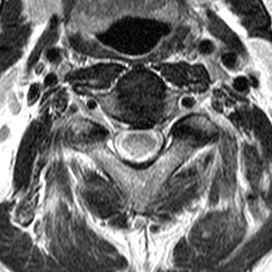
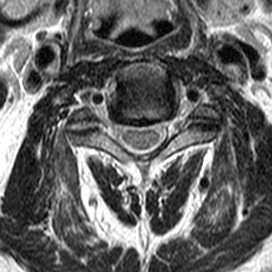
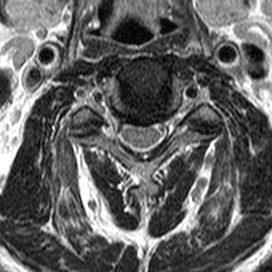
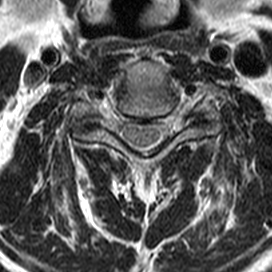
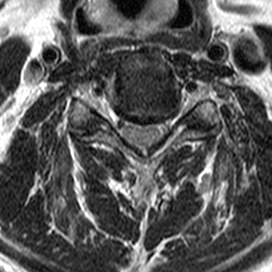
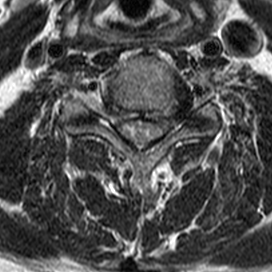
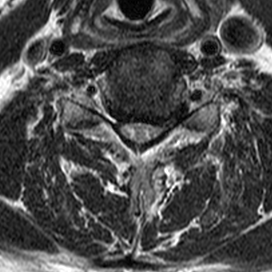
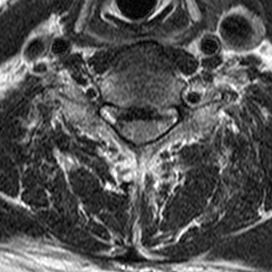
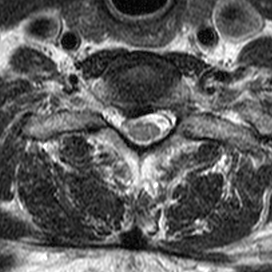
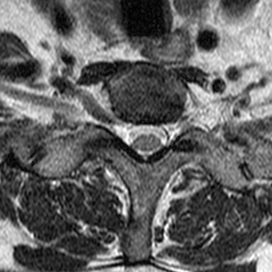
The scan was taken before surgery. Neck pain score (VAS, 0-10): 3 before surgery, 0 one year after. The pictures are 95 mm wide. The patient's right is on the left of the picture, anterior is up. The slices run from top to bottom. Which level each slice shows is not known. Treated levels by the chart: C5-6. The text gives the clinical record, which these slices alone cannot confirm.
Study: This is a transverse T2 MRI of the neck.
The clinical diagnosis was cervical spondylosis. Treatment: anterior cervical discectomy and fusion (ACDF).